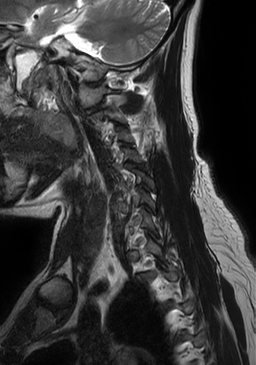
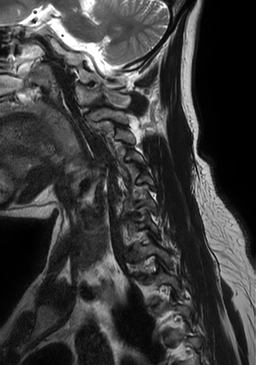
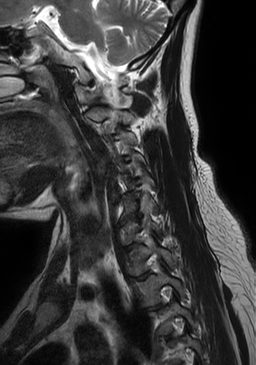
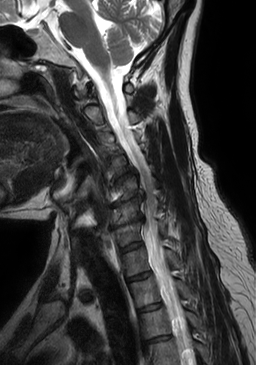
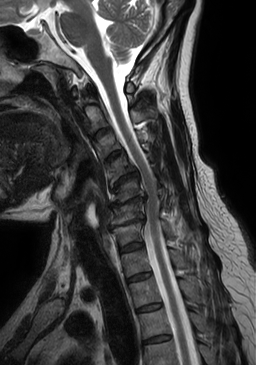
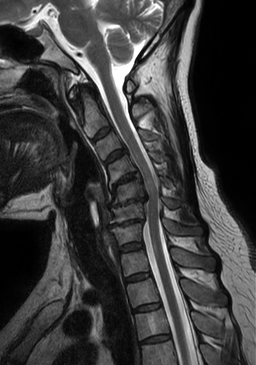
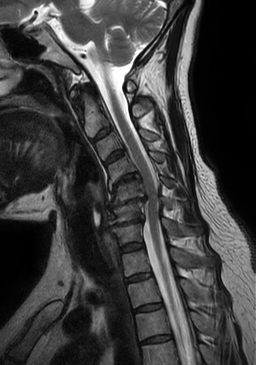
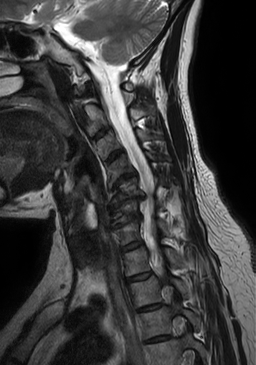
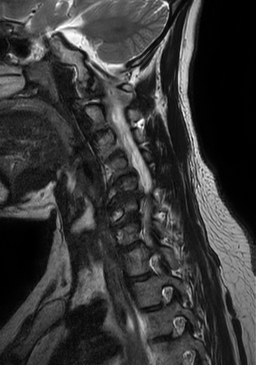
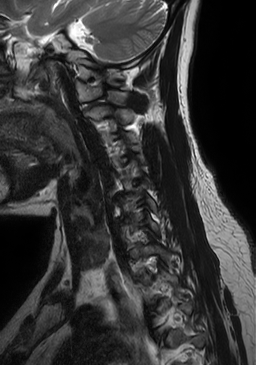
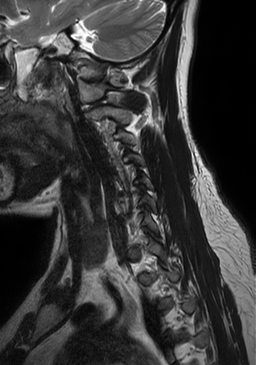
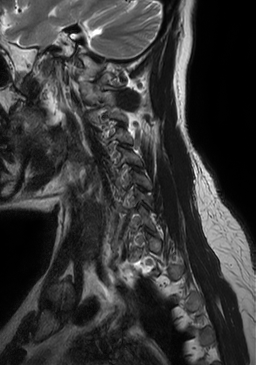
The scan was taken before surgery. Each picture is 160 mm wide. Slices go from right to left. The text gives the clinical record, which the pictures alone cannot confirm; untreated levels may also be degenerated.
Study: This is a sagittal T2-weighted MRI of the neck.
Clinical diagnosis: symptomatic cervical spondylosis. Two disc levels were treated: C4/C5 and C5/C6. The patient went on to anterior cervical corpectomy and fusion of C5, which treats C4/C5 and C5/C6.